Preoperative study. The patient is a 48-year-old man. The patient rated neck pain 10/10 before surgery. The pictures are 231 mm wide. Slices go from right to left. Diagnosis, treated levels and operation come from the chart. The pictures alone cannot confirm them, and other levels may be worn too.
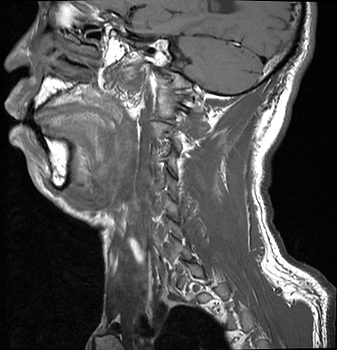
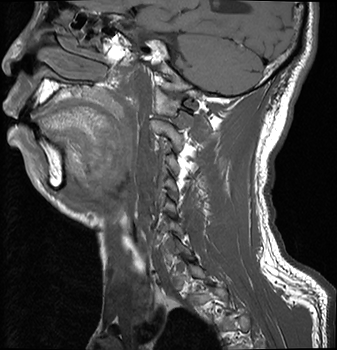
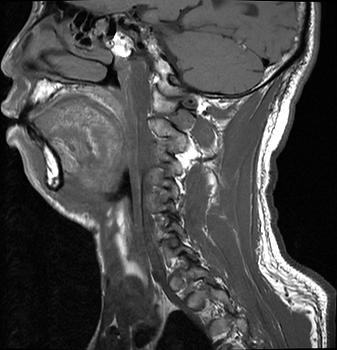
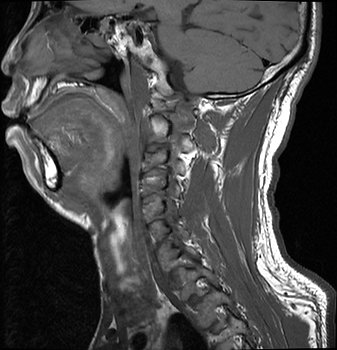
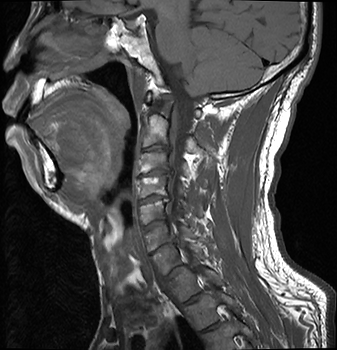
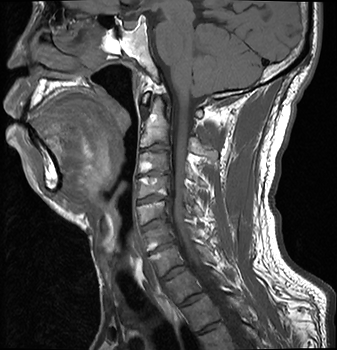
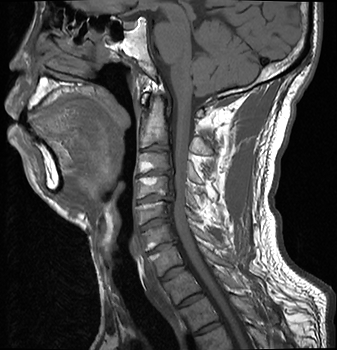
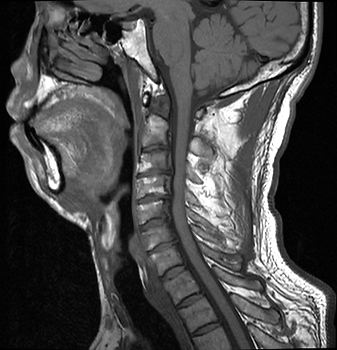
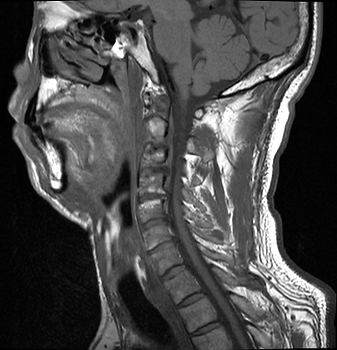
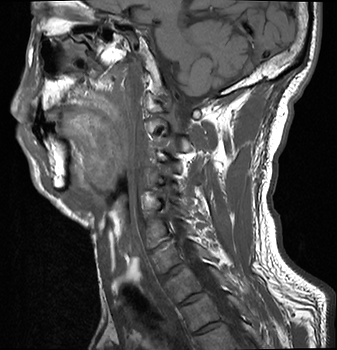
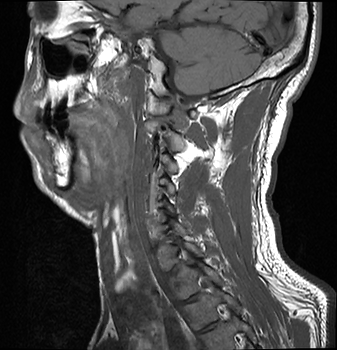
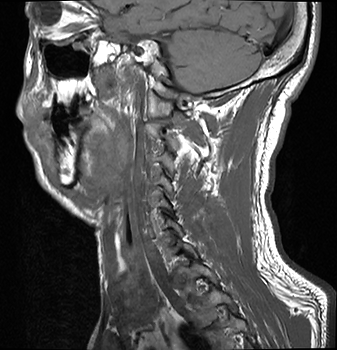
Sagittal T1-weighted MRI of the cervical spine. Clinical diagnosis: spondylosis of the cervical spine. The treated levels are C4/C5, C5/C6 and C6/C7. Treatment: anterior cervical corpectomy and fusion (ACCF), C4/C5, C5/C6 and C6/C7.